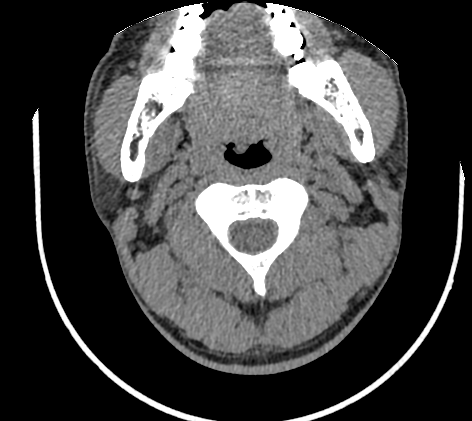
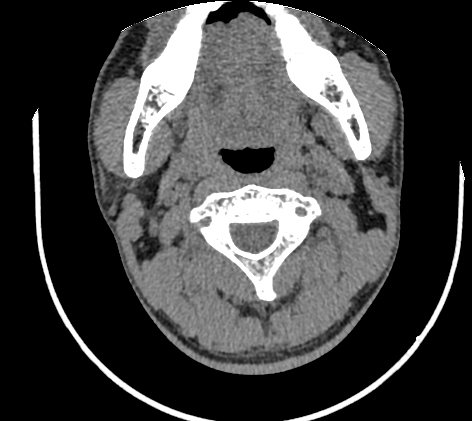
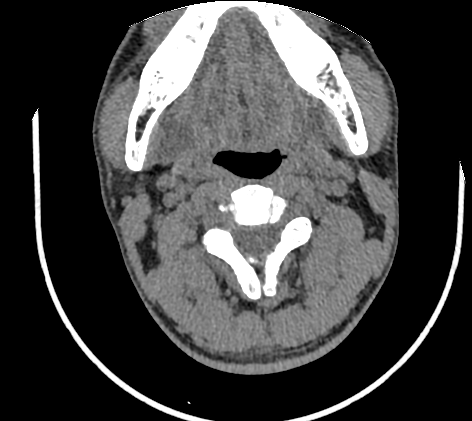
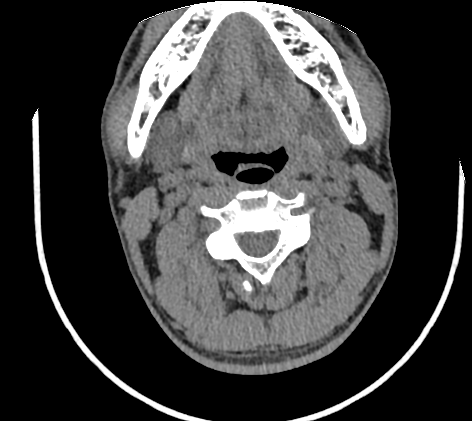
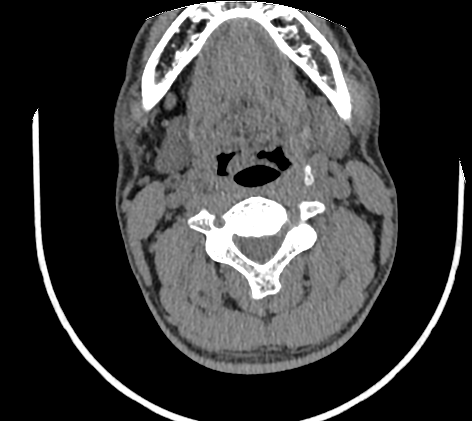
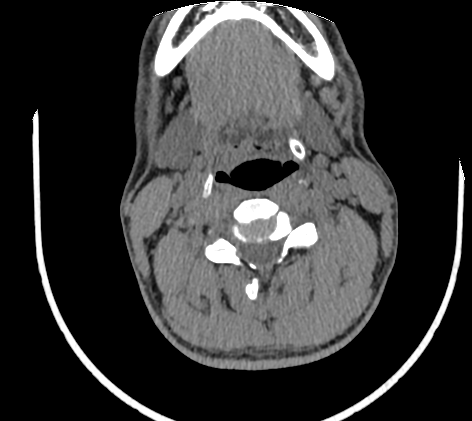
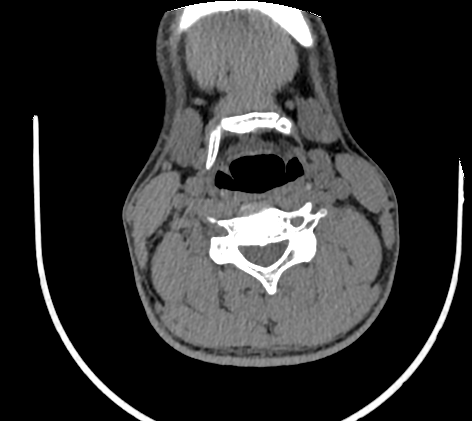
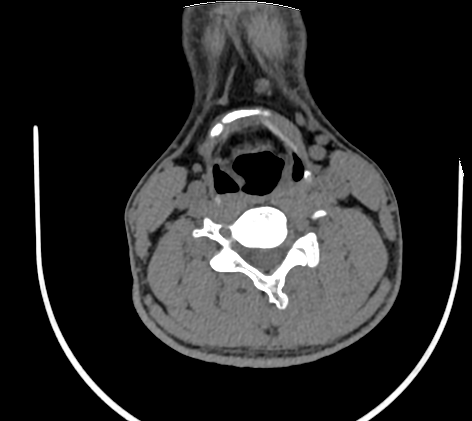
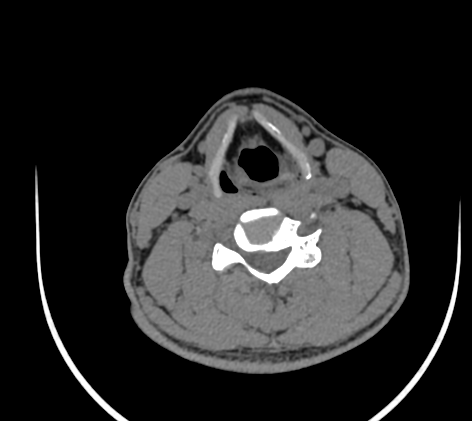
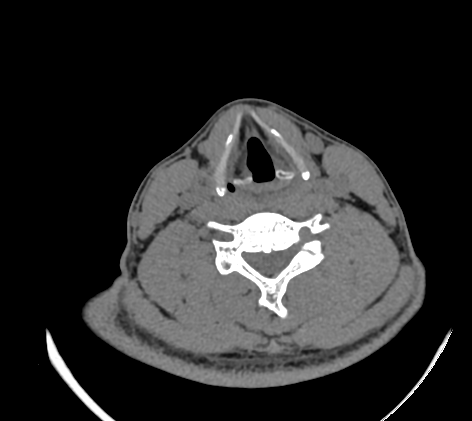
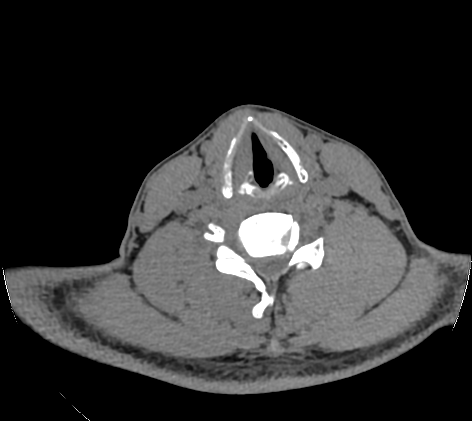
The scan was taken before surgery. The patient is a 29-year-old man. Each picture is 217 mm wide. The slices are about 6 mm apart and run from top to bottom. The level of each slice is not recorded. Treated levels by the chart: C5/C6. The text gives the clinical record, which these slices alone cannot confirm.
This is a transverse CT of the neck. The clinical diagnosis was cervical spondylotic myeloradiculopathy. The patient went on to ACDF.